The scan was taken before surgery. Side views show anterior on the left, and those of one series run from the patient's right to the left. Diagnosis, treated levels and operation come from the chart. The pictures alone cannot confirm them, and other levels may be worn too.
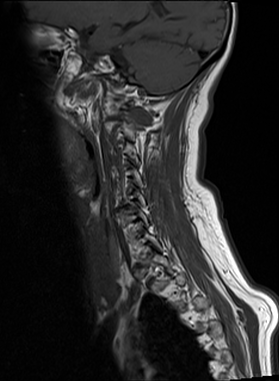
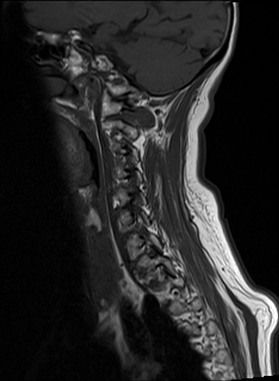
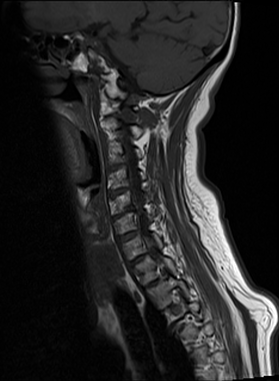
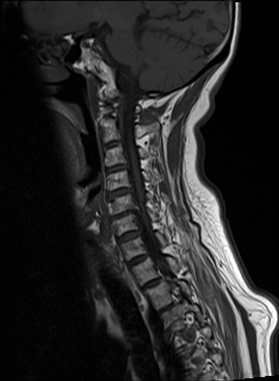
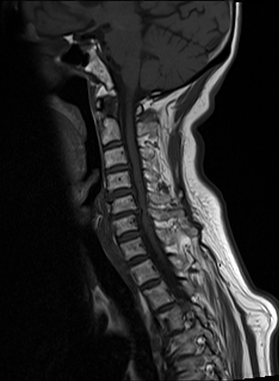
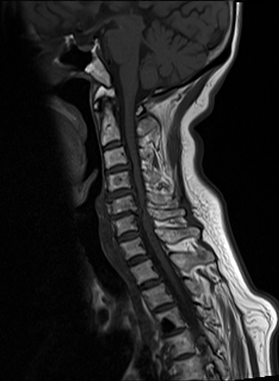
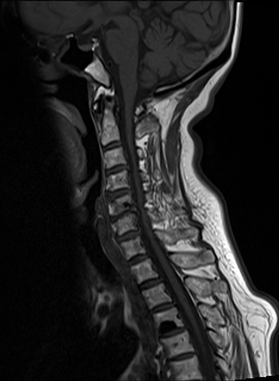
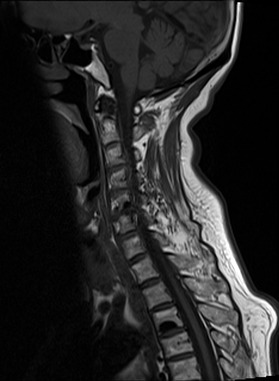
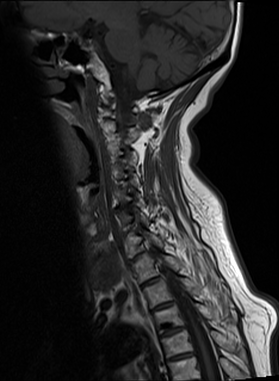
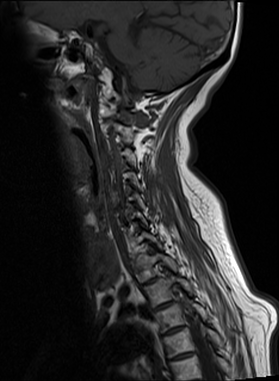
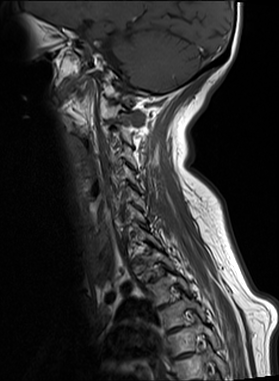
Images 1 to 11: sagittal T1 MRI.
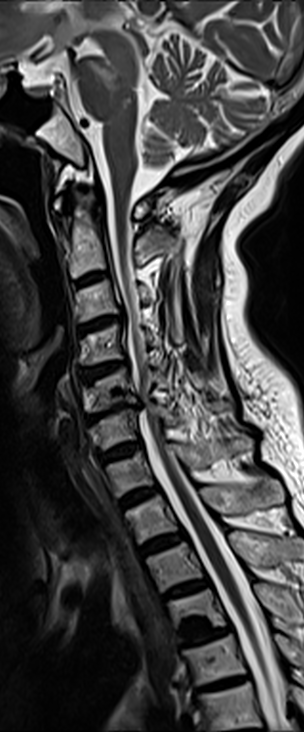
Image 12: sagittal T2 MRI.
{"study": "cervical spine", "clinical_diagnosis": "spondylosis of the cervical spine", "levels": ["C5-6"], "operation": "anterior cervical discectomy and fusion"}